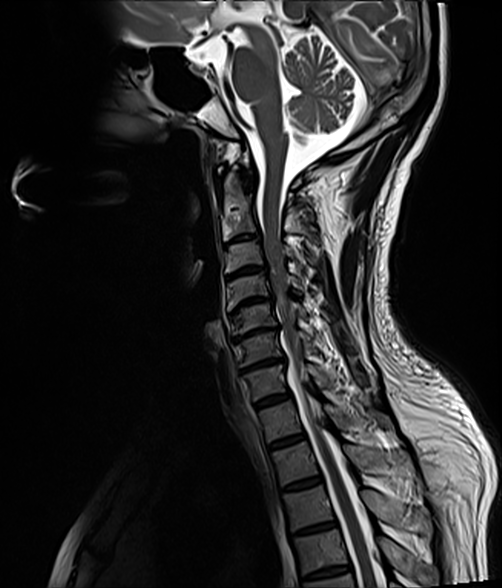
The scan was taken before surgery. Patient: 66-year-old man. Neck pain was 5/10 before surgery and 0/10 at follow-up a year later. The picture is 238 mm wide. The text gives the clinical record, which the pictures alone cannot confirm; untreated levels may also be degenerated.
{"study": "T2-weighted MRI in the sagittal plane", "clinical_diagnosis": "symptomatic cervical spondylosis", "levels": ["C4-5", "C5-6"], "operation": "combined ACDF and ACCF"}